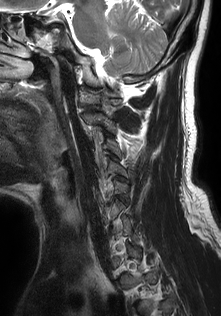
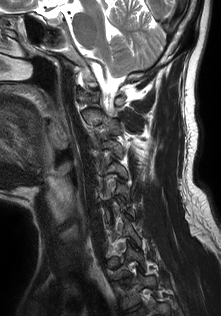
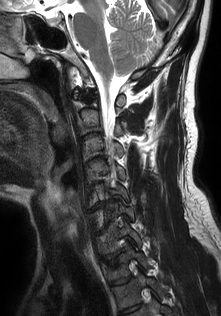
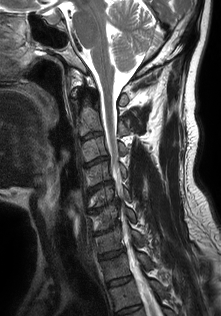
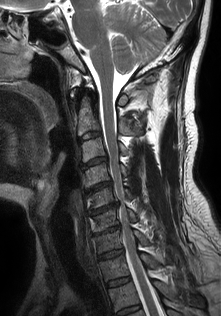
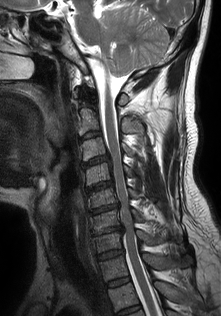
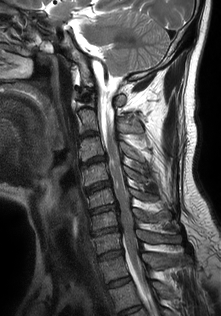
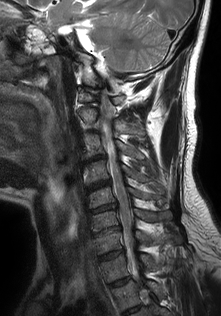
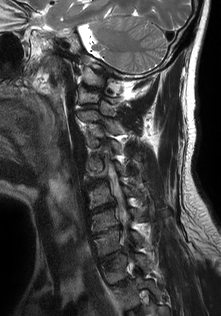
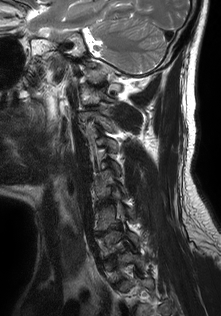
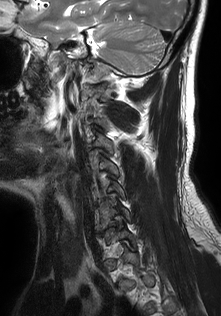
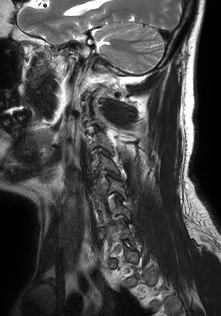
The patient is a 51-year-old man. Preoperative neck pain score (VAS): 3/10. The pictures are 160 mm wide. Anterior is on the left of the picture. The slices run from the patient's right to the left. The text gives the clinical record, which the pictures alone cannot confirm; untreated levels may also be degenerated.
- This is a sagittal T2 MRI of the neck.
- Clinical diagnosis: cervical spondylosis.
- Four disc levels were treated: C3/C4, C4/C5, C5/C6 and C6/C7.
- Treatment: anterior discectomy and fusion, C3/C4, C4/C5, C5/C6 and C6/C7.